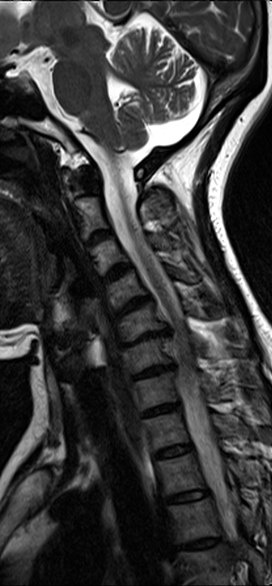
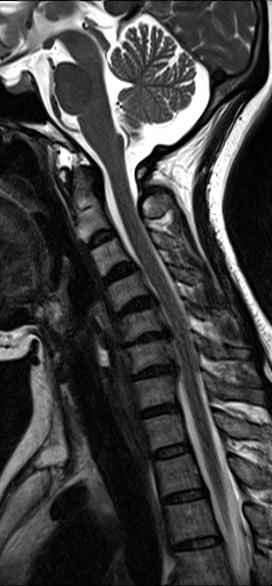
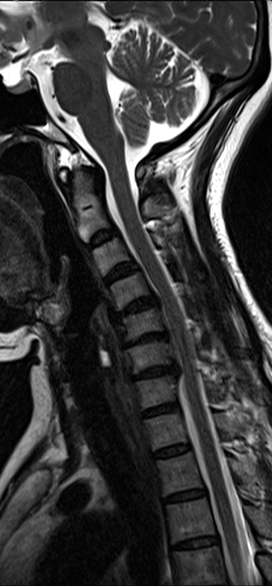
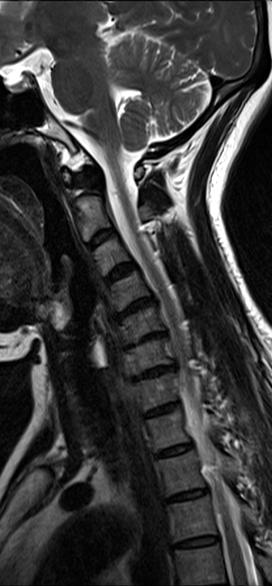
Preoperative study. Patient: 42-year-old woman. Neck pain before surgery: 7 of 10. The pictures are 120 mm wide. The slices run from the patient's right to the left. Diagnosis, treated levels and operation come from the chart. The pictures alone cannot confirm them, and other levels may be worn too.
- Sagittal T2 MRI of the cervical spine.
- The clinical diagnosis was spondylosis of the cervical spine.
- Surgery treated C5-C6.
- Surgery was anterior discectomy and fusion at C5-C6.